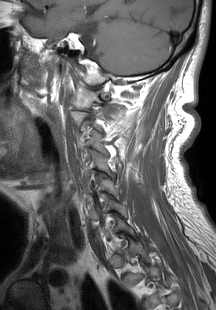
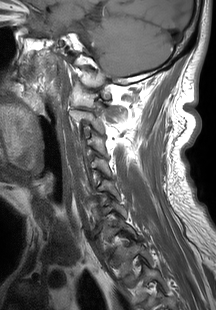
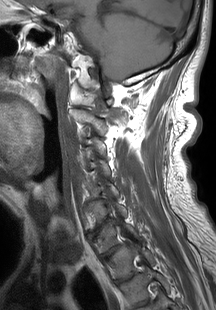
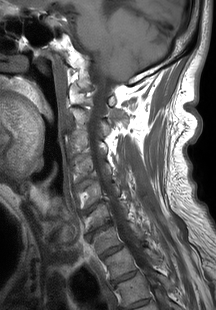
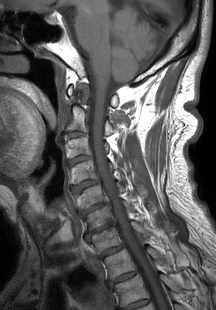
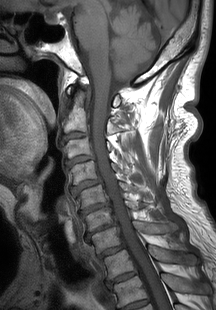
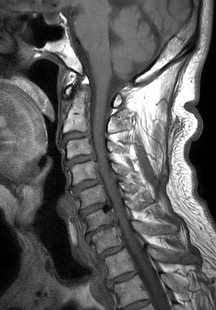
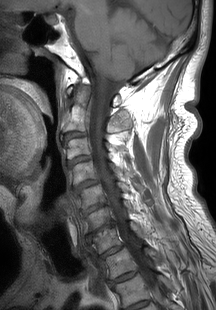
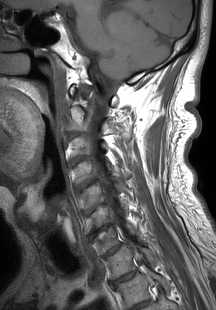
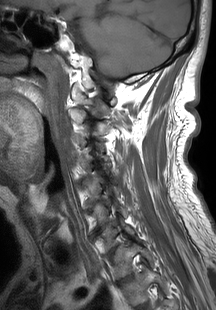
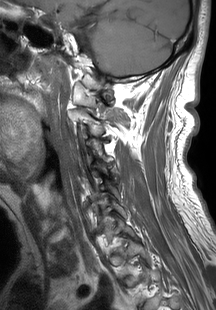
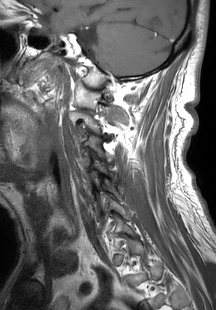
Images 1 to 12: T1-weighted MRI in the sagittal plane.
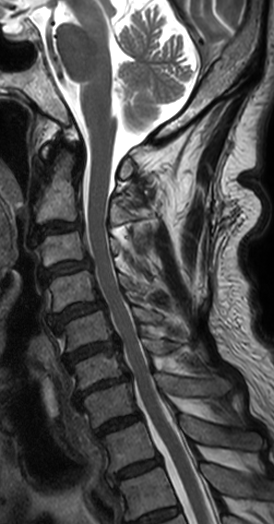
Image 13: T2-weighted MRI in the sagittal plane.
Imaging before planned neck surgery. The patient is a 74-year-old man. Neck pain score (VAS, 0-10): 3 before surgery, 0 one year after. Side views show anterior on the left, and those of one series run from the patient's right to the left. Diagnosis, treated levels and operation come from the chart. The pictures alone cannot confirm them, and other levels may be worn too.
Diagnosis: cervical spondylosis. The treated levels are C4-C5, C5-C6 and C6-C7. Treatment: anterior cervical discectomy and fusion (ACDF), C4-C5, C5-C6 and C6-C7.